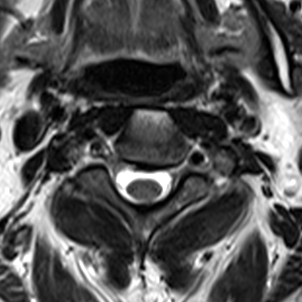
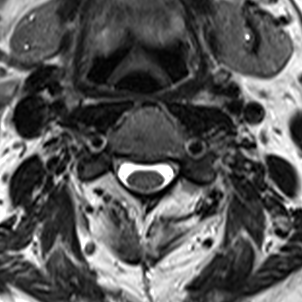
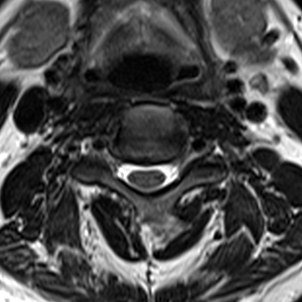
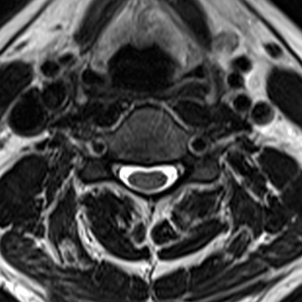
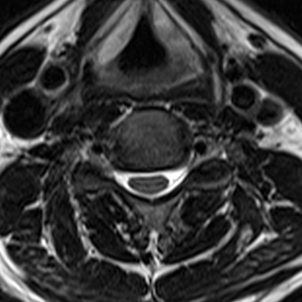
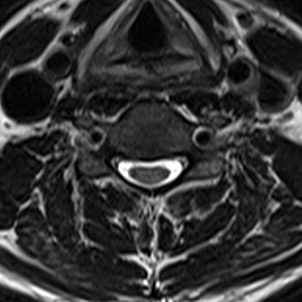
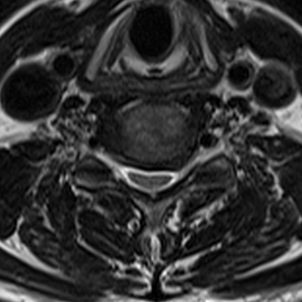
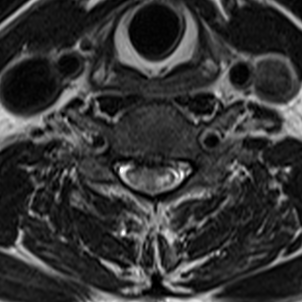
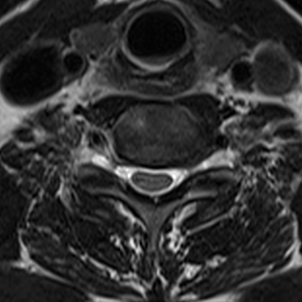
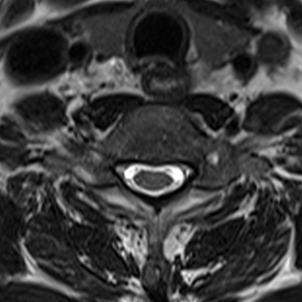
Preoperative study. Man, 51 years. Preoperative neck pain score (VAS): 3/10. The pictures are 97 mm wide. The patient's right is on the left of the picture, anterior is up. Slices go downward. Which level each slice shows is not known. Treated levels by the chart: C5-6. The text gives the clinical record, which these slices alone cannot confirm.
This is an axial T2-weighted MRI of the neck. Clinical diagnosis: symptomatic cervical spondylosis. Treatment: anterior cervical discectomy and fusion.